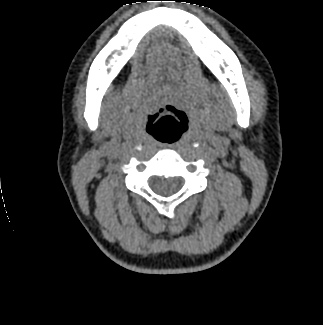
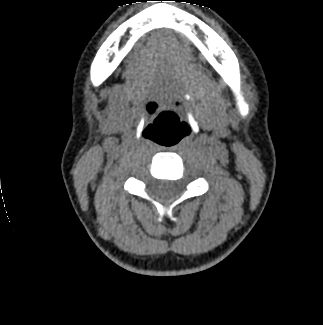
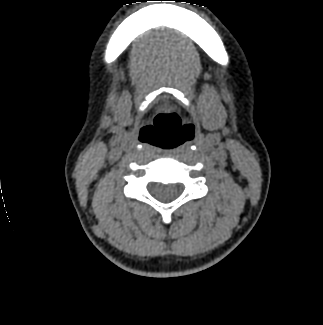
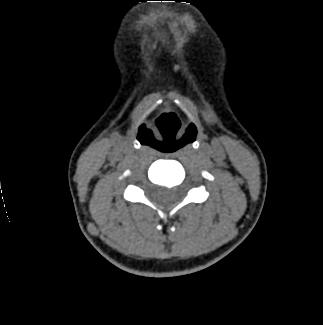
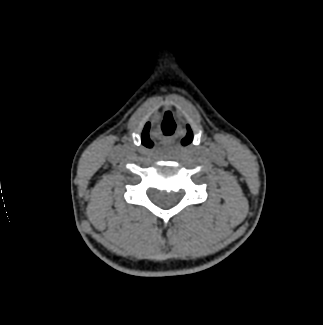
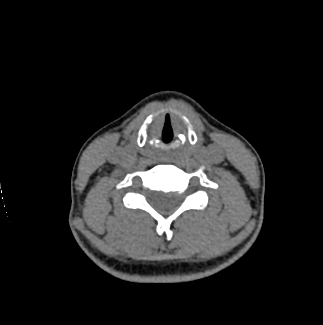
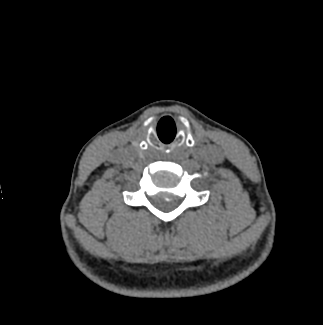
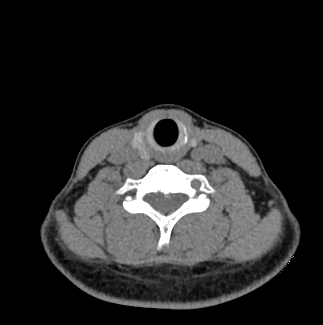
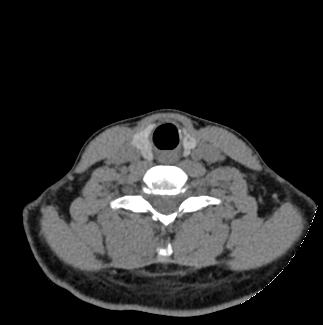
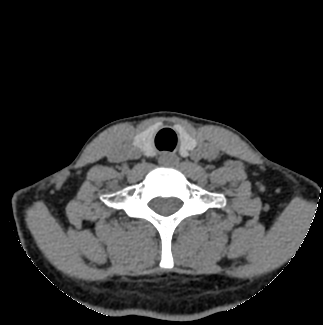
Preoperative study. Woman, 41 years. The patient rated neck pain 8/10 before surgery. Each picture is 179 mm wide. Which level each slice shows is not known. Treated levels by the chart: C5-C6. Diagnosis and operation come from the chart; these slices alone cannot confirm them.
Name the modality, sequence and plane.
Cervical spine, transverse CT.
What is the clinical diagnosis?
Cervical spondylosis.
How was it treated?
The patient went on to anterior cervical discectomy and fusion.